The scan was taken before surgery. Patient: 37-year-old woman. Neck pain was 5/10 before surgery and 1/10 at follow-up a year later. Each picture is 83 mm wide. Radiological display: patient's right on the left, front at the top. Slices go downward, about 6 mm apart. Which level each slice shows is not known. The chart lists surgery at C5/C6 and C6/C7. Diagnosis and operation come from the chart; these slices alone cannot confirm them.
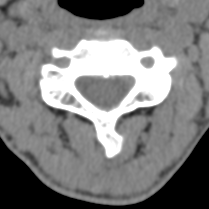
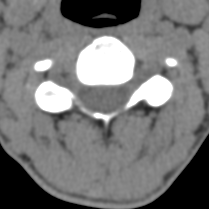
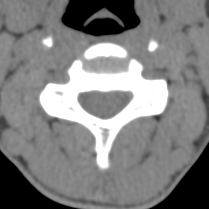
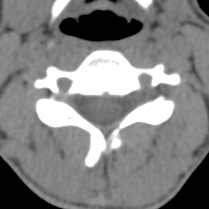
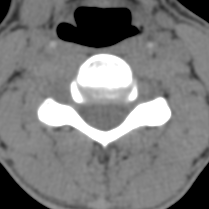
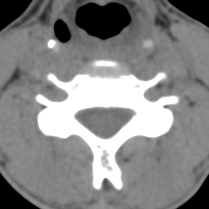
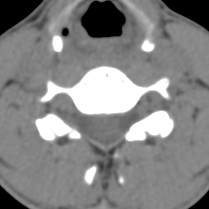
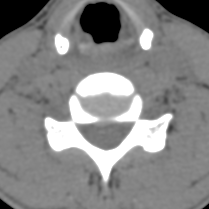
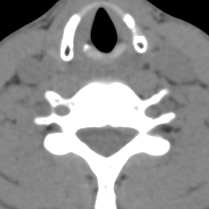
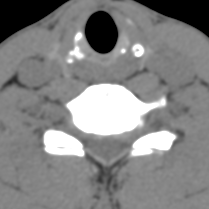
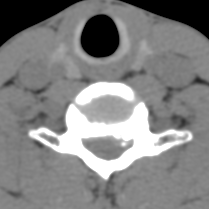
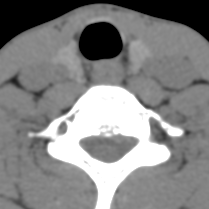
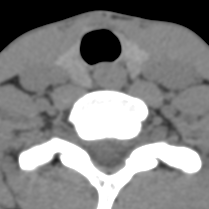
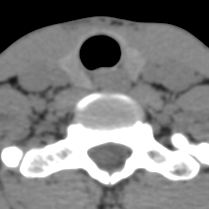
- Cervical spine, transverse CT.
- The patient has symptomatic cervical spondylosis.